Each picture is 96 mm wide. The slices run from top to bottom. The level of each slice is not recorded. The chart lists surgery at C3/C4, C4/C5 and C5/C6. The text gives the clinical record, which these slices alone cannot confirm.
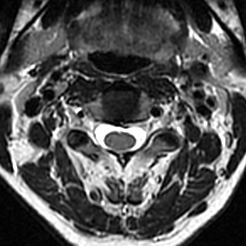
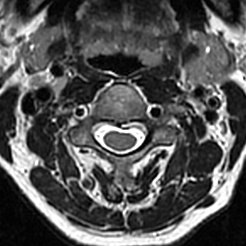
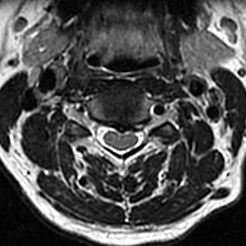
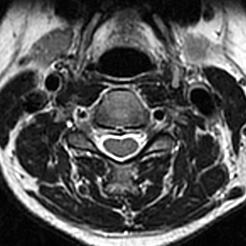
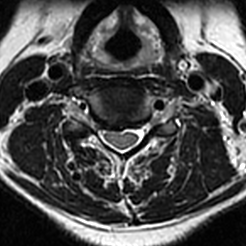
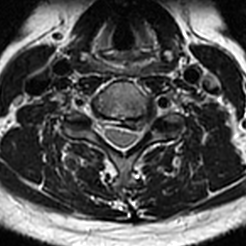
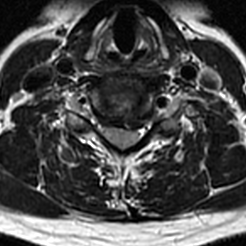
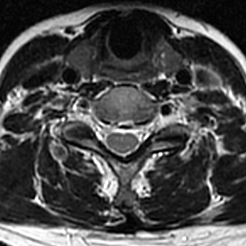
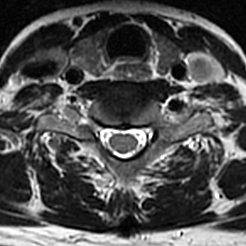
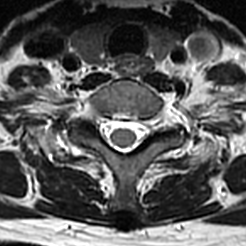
This is an axial T2-weighted MRI of the neck. The patient has spondylosis of the cervical spine. The patient went on to anterior cervical discectomy and fusion.